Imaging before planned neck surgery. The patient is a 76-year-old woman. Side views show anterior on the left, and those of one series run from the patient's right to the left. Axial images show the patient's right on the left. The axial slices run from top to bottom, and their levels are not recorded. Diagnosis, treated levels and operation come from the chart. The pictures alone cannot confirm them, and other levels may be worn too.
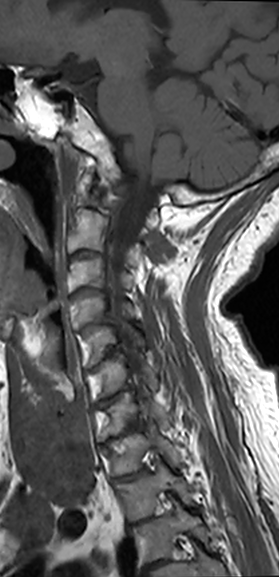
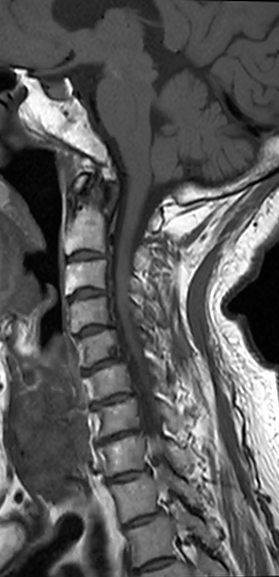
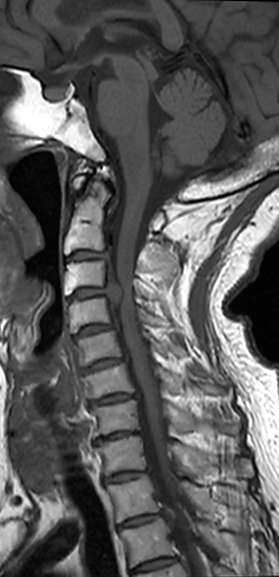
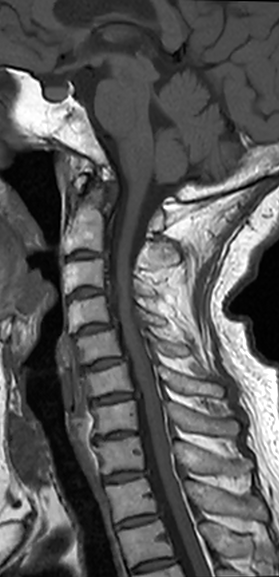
Images 1 to 4: T1-weighted MRI in the sagittal plane.
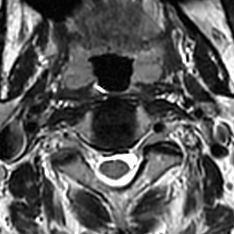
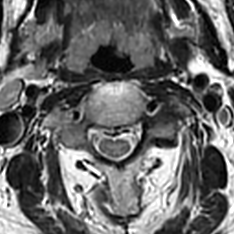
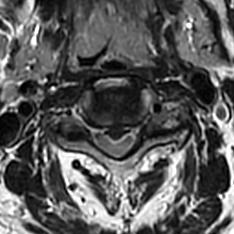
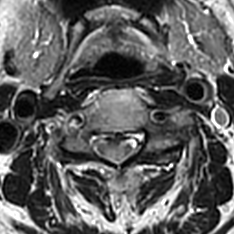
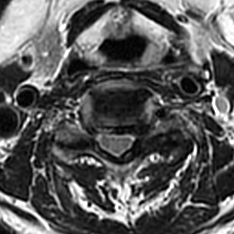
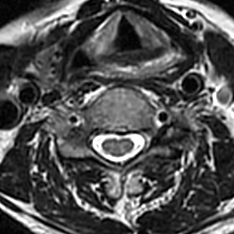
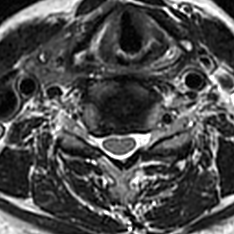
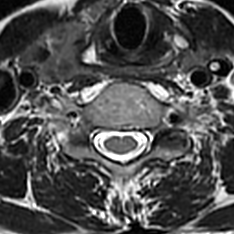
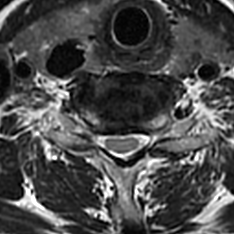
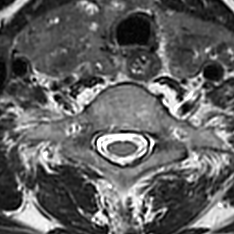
Images 5 to 14: axial T2-weighted MRI.
The patient has symptomatic cervical spondylosis. Surgery treated C3-4 and C4-5. Surgery was anterior cervical discectomy and fusion (ACDF) at C3-4 and C4-5.